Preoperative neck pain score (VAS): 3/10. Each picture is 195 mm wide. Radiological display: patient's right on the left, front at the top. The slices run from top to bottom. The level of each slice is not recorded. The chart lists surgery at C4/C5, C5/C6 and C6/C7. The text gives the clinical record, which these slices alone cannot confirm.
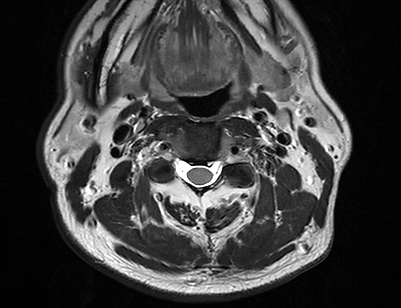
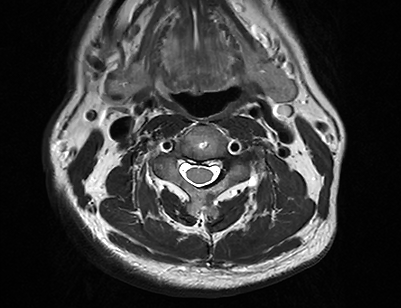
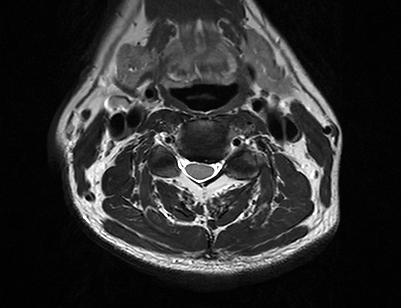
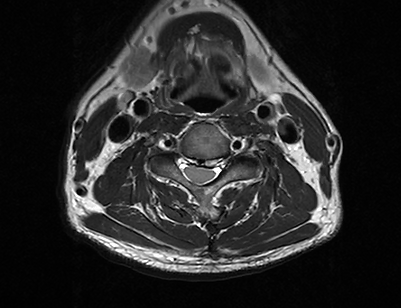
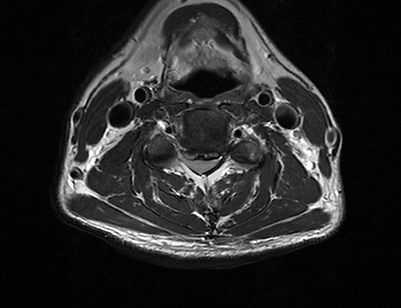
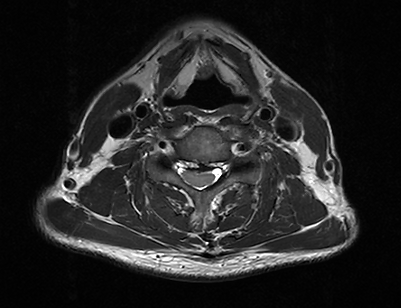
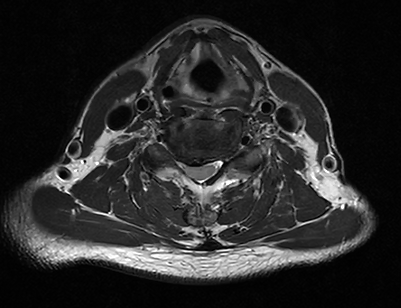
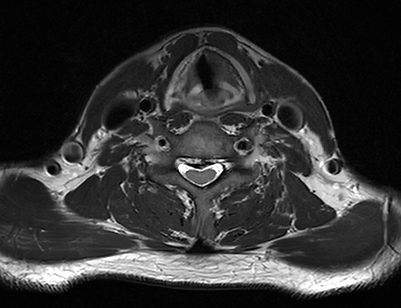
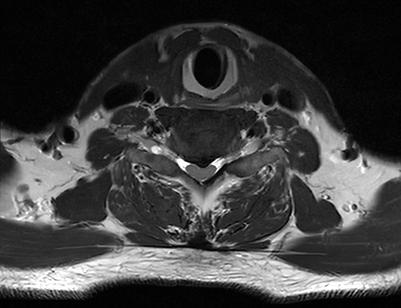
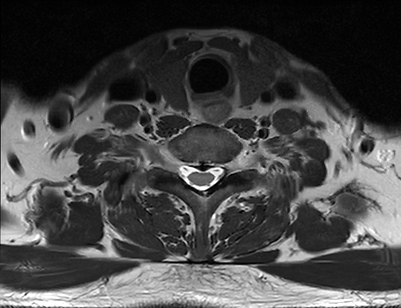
- Axial T2-weighted MRI of the cervical spine.
- The patient has cervical spondylosis.
- The patient went on to anterior cervical discectomy and fusion.